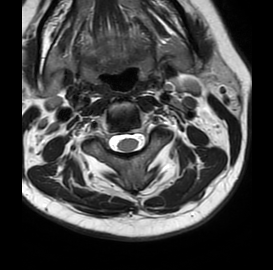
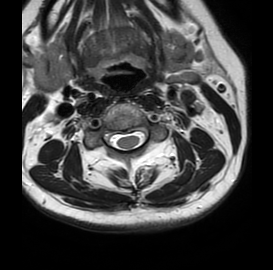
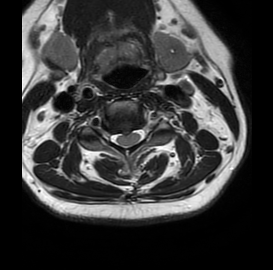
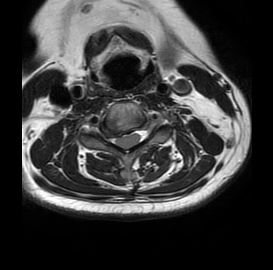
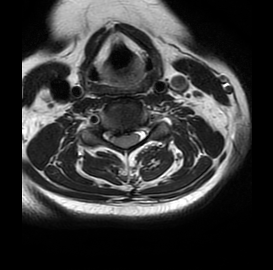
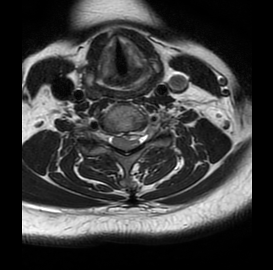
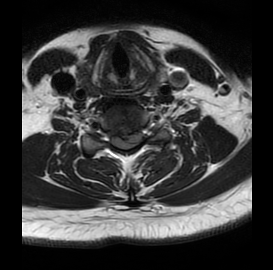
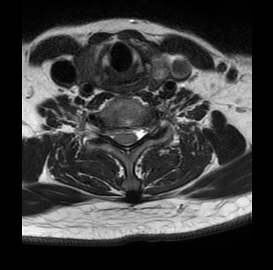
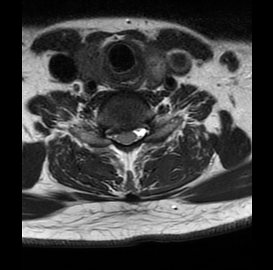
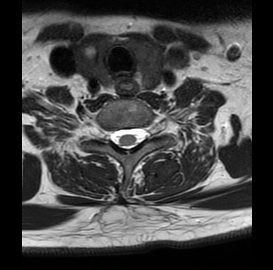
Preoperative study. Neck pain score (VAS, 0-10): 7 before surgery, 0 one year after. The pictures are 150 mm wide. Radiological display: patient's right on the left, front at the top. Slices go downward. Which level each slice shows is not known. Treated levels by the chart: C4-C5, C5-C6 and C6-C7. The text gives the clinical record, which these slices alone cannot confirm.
Study: Cervical spine, transverse T2 MRI.
The clinical diagnosis was symptomatic cervical spondylosis. Surgery was anterior cervical discectomy and fusion.